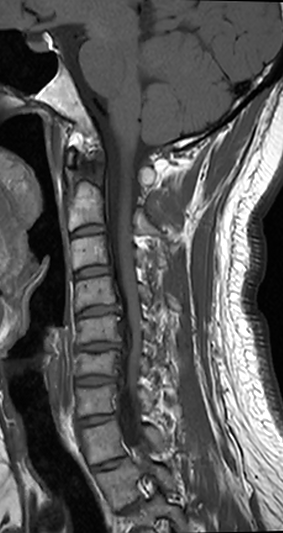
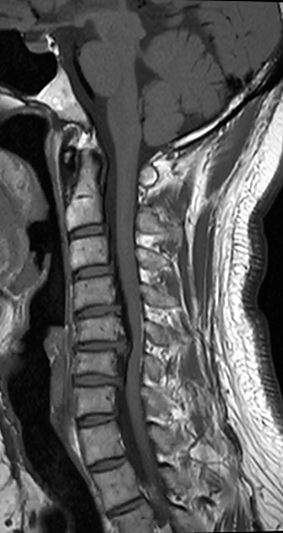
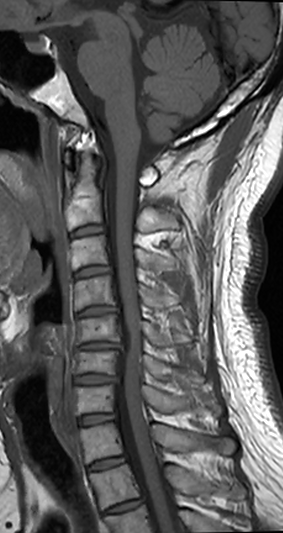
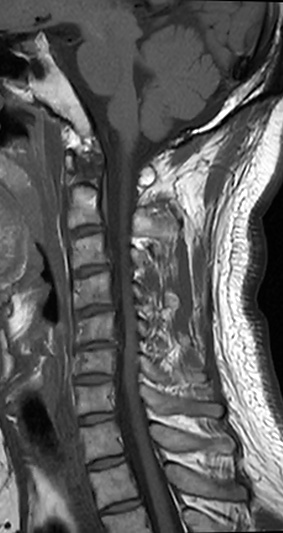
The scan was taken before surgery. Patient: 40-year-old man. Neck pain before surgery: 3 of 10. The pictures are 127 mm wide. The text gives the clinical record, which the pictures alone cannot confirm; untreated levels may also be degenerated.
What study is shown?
This is a sagittal T1-weighted MRI of the neck.
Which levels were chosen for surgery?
C4-C5, C5-C6 and C6-C7.
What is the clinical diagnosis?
Cervical spondylosis with both myelopathy and radiculopathy.
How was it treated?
Treatment: combined ACDF and ACCF, C4-C5, C5-C6 and C6-C7.